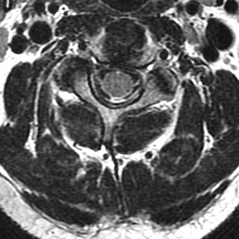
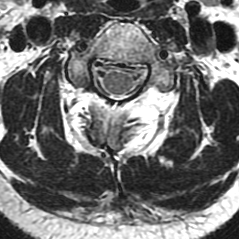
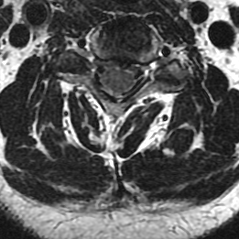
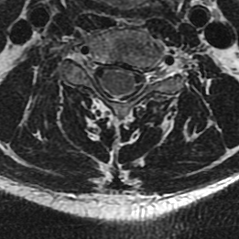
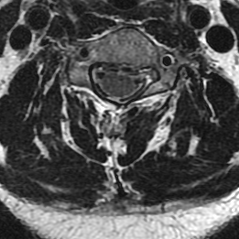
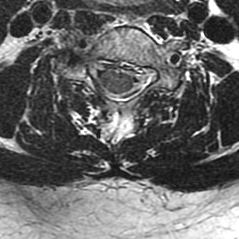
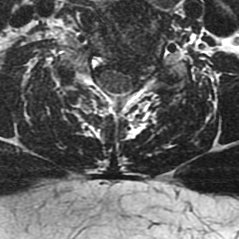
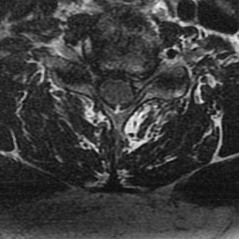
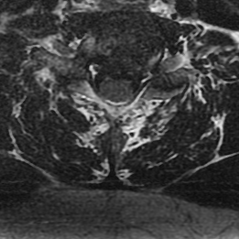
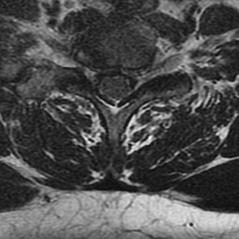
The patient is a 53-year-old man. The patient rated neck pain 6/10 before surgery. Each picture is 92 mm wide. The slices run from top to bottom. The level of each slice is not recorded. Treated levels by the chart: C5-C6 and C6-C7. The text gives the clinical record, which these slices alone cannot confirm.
This is a T2-weighted MRI in the axial plane of the neck. The patient has cervical spondylosis. Treatment: anterior discectomy and fusion.